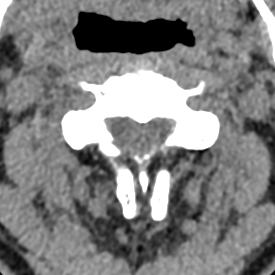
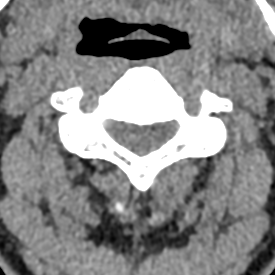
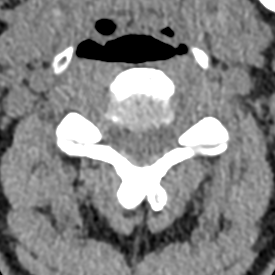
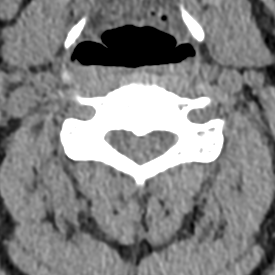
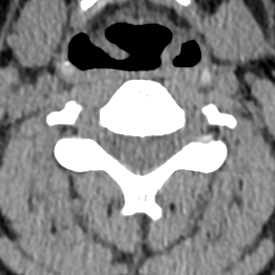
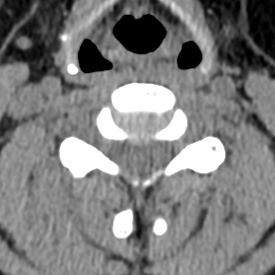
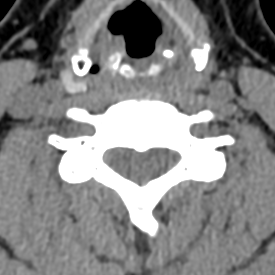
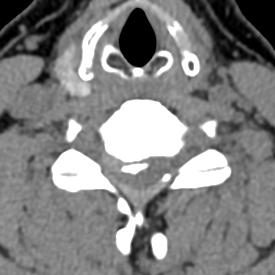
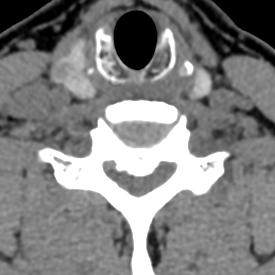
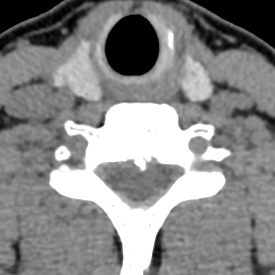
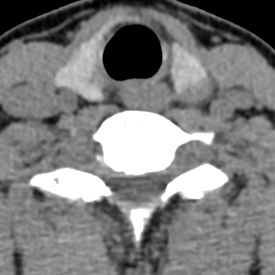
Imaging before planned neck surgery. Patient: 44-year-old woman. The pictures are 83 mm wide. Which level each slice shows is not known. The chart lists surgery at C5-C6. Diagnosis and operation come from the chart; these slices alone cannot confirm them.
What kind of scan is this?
Cervical spine, transverse CT.
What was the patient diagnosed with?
Symptomatic cervical spondylosis.
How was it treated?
Treatment: anterior cervical discectomy and fusion.